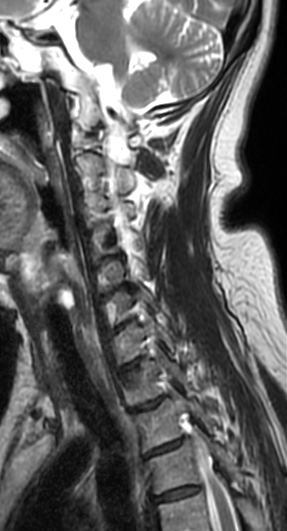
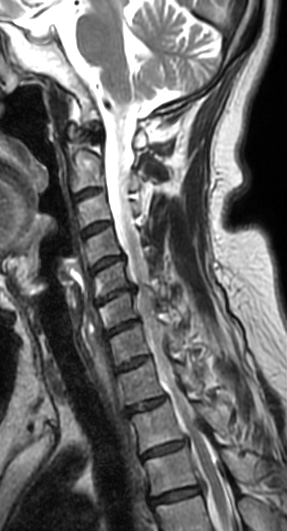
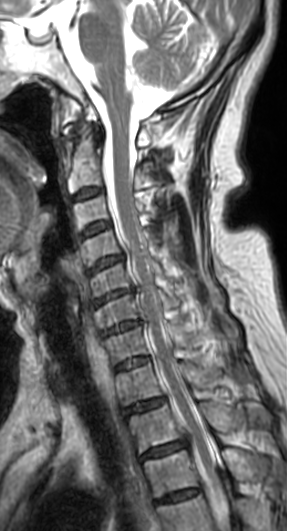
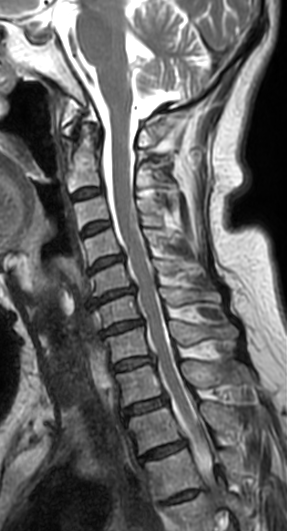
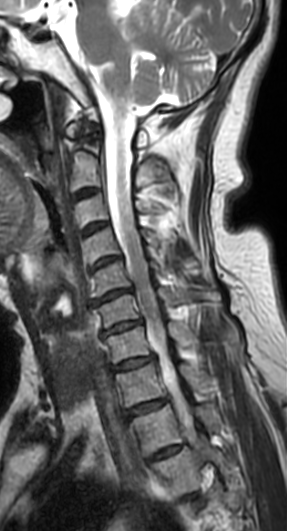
Images 1 to 5: sagittal T2-weighted MRI.
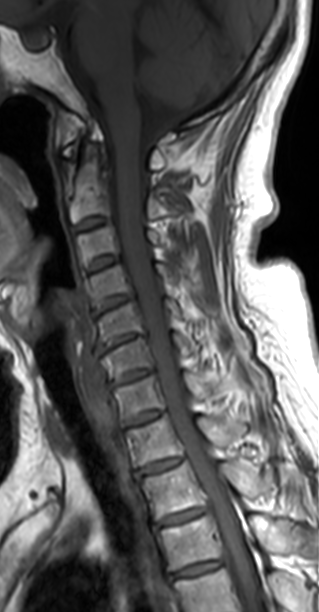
Image 6: sagittal T1 MRI.
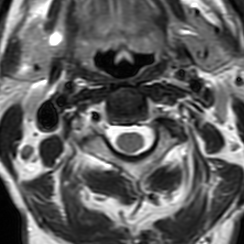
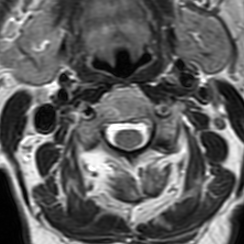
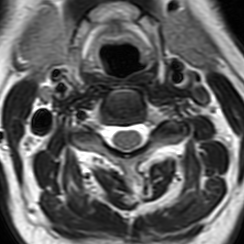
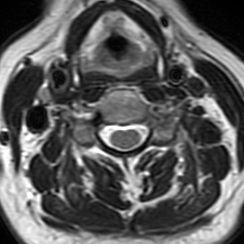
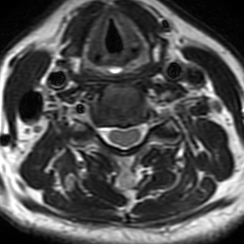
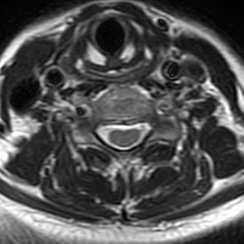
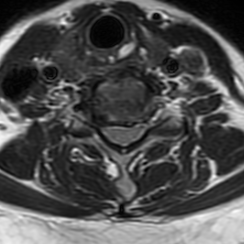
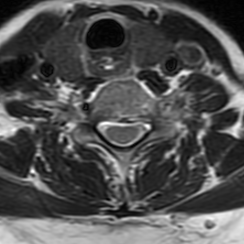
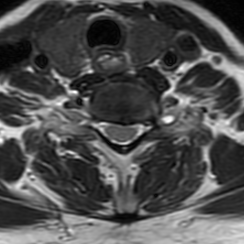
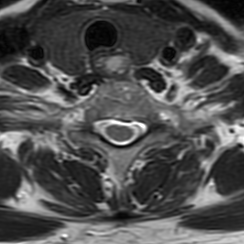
Images 7 to 16: axial T2-weighted MRI.
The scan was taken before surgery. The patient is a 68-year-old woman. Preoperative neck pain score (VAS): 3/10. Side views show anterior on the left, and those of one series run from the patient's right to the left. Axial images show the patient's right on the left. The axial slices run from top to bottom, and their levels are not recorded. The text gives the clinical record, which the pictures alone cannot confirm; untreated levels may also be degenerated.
The patient has symptomatic cervical spondylosis. Two disc levels were treated: C5-6 and C6-7. Treatment: ACDF, C5-6 and C6-7.